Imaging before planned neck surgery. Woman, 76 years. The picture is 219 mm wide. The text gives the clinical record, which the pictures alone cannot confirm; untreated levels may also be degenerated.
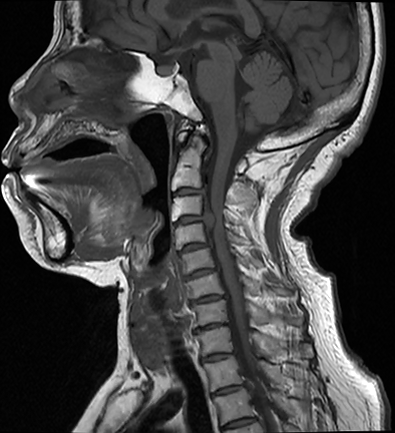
Cervical spine, T1-weighted MRI in the sagittal plane. Diagnosis: spondylosis of the cervical spine. The treated levels are C3/C4 and C4/C5. Surgery was anterior cervical discectomy and fusion (ACDF) at C3/C4 and C4/C5.